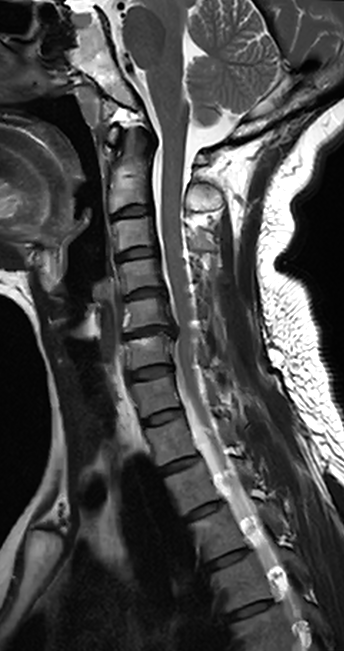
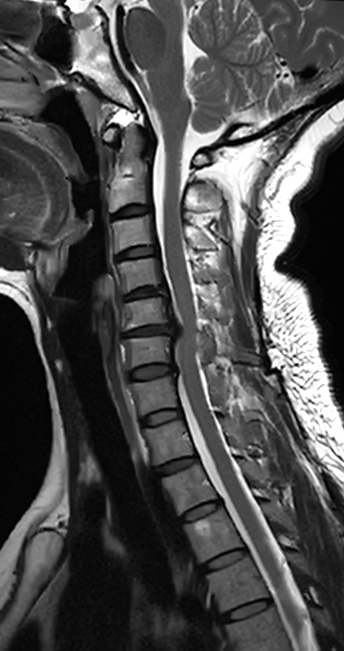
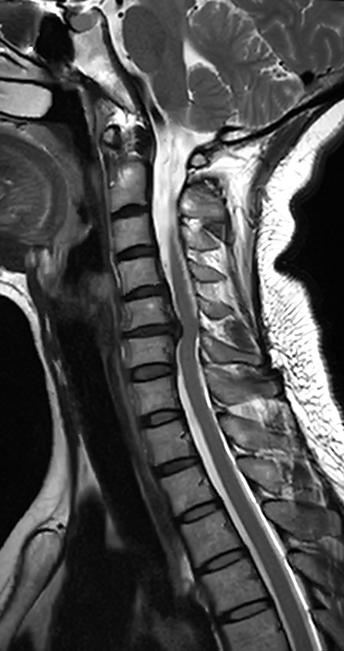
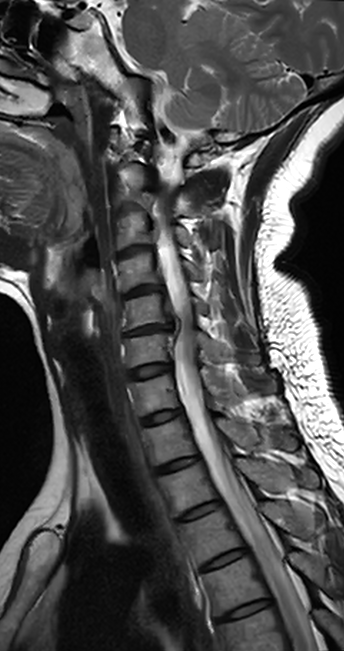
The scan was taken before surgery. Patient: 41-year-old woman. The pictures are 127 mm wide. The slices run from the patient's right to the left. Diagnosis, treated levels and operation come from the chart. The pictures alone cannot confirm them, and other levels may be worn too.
Cervical spine, sagittal T2 MRI. Diagnosis: cervical spondylosis. The treated level is C5-6. Surgery was ACDF at C5-6.